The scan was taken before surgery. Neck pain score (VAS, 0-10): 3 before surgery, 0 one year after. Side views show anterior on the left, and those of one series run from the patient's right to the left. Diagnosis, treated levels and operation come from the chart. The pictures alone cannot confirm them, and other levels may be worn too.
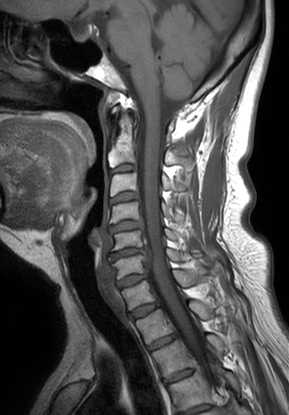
Image 1: sagittal T1-weighted MRI.
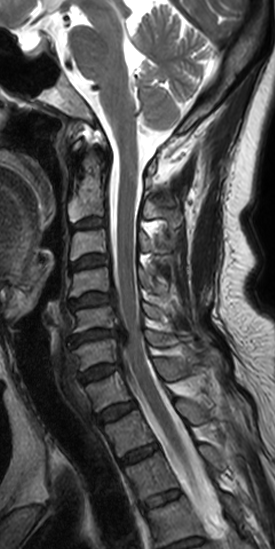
Image 2: sagittal T2 MRI.
- The clinical diagnosis was symptomatic cervical spondylosis.
- One disc level was treated: C5/C6.
- Surgery was anterior cervical discectomy and fusion (ACDF) at C5/C6.